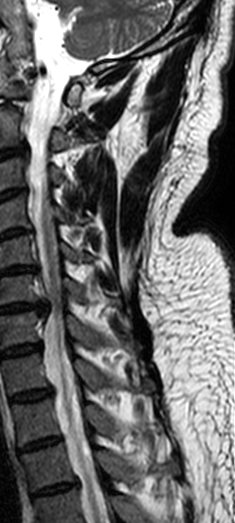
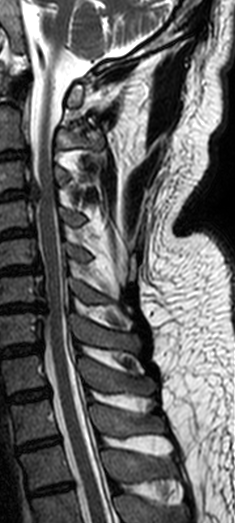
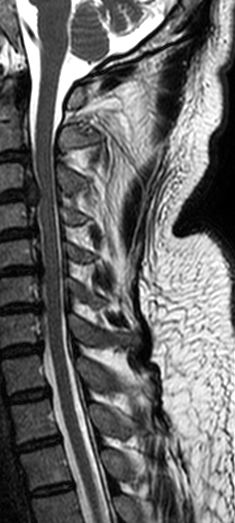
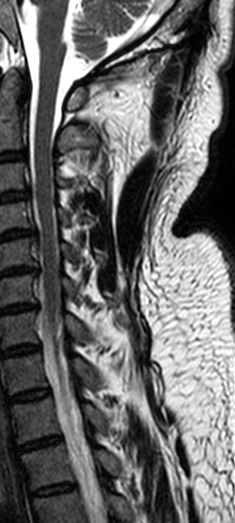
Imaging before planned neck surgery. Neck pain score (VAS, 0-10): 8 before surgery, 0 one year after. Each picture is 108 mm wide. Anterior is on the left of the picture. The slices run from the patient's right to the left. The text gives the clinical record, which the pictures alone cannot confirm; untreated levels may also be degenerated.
Sagittal T2-weighted MRI of the cervical spine. Diagnosis: cervical spondylosis. Surgery treated C3-4, C4-5, C5-6 and C6-7. The patient went on to anterior discectomy and fusion at C3-4, C4-5, C5-6 and C6-7.